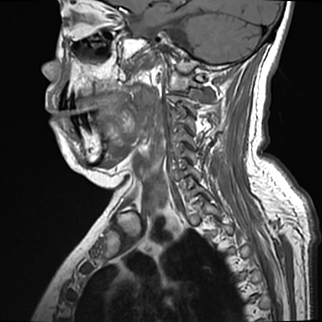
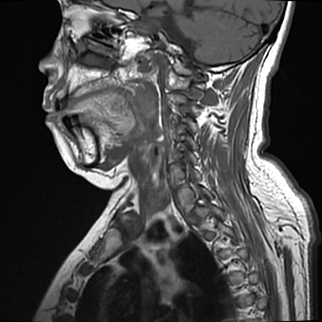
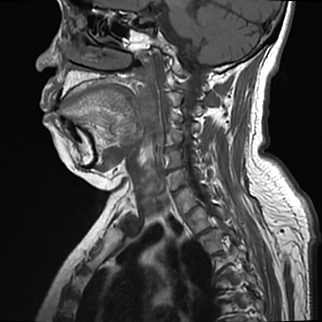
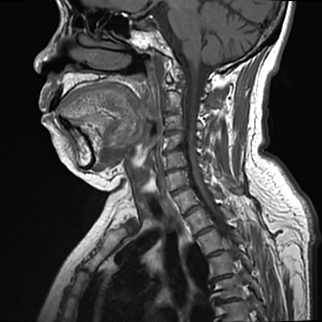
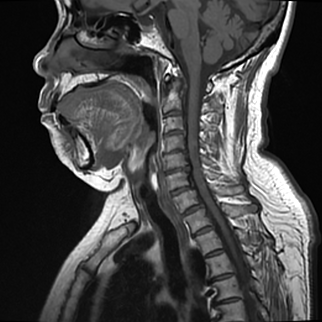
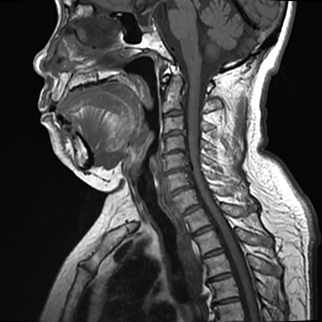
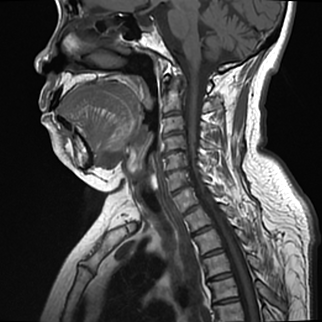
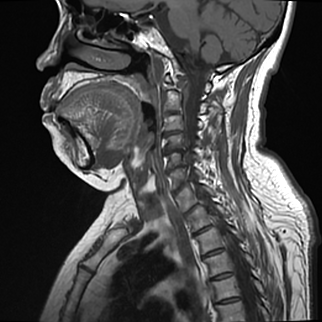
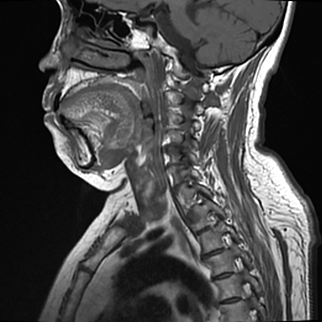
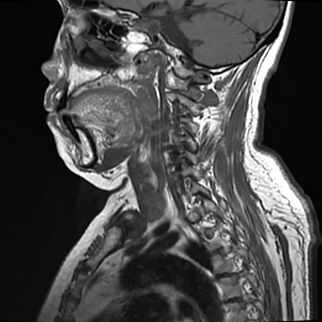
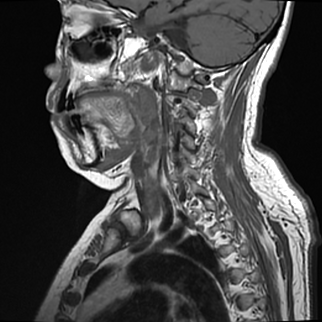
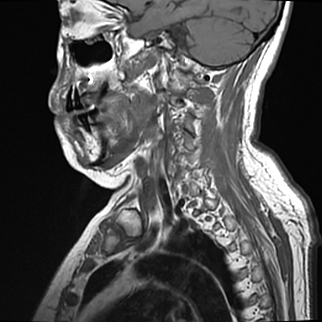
Images 1 to 12: sagittal T1 MRI.
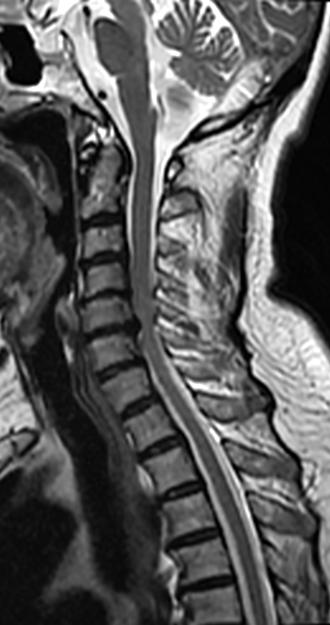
Image 13: sagittal T2 MRI.
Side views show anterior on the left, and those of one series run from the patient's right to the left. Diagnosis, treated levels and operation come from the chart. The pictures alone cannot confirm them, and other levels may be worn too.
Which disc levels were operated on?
C4-5 and C5-6.
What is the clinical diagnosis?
Cervical spondylosis with both myelopathy and radiculopathy.
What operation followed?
Treatment: ACDF, C4-5 and C5-6.